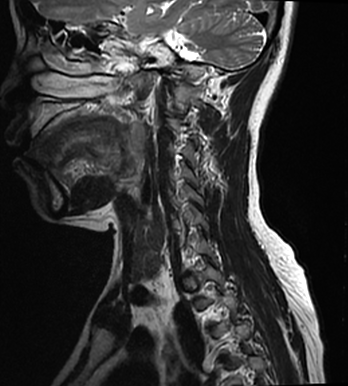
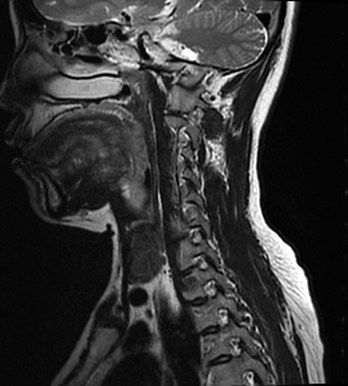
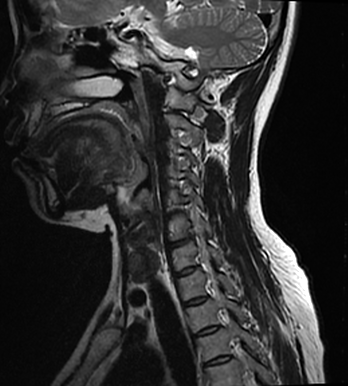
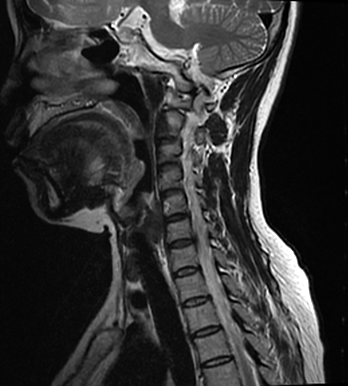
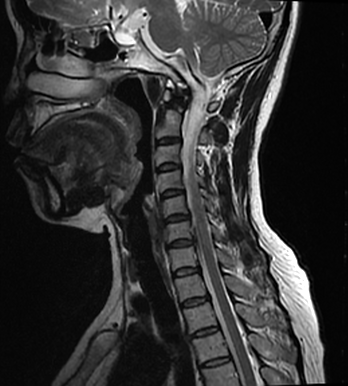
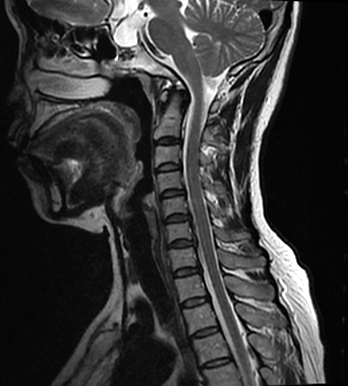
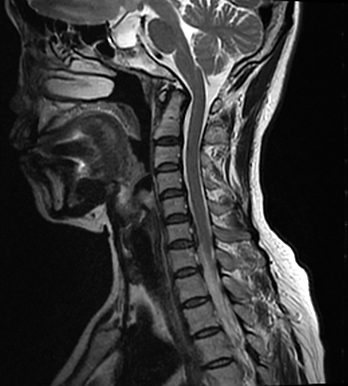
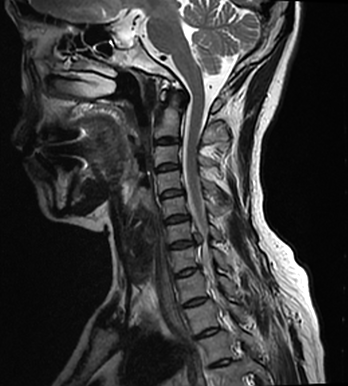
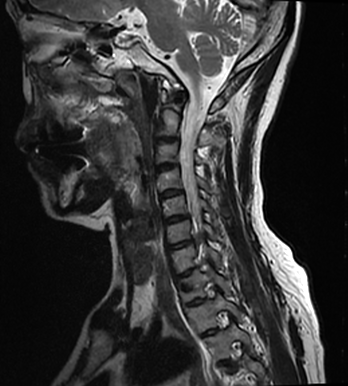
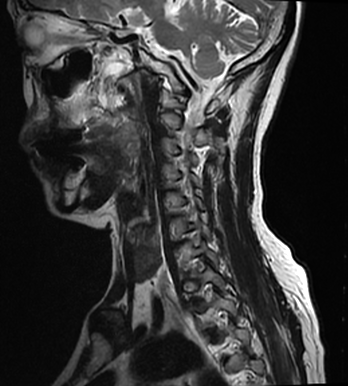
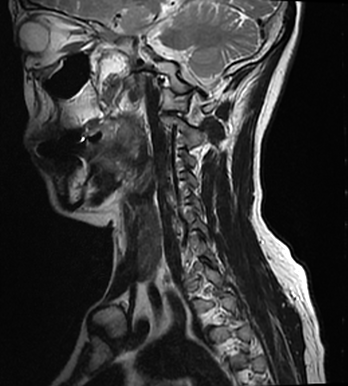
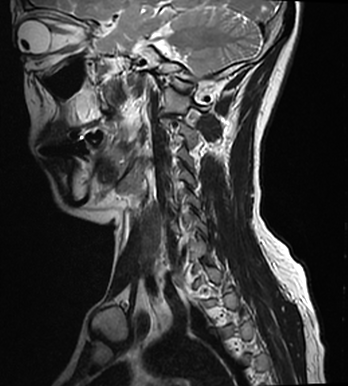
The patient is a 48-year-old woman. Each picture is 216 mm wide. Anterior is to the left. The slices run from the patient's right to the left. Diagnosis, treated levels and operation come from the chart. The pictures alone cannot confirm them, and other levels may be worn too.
Study: Cervical spine, sagittal T2-weighted MRI.
The patient has symptomatic cervical spondylosis. The treated levels are C5-C6 and C6-C7. Surgery was anterior cervical discectomy and fusion (ACDF) at C5-C6 and C6-C7.